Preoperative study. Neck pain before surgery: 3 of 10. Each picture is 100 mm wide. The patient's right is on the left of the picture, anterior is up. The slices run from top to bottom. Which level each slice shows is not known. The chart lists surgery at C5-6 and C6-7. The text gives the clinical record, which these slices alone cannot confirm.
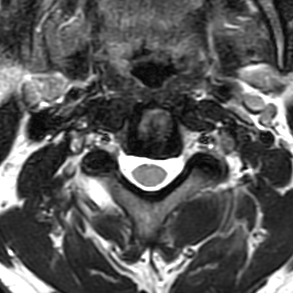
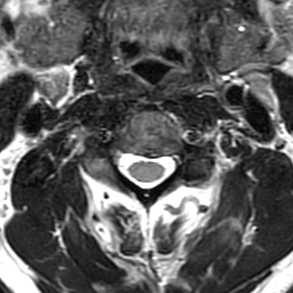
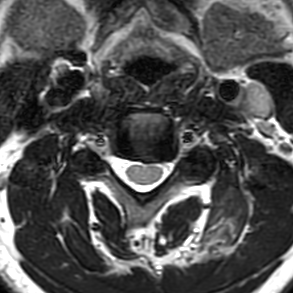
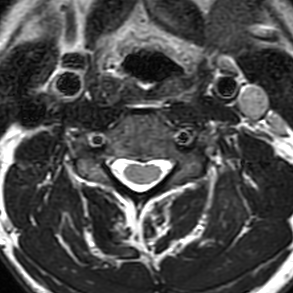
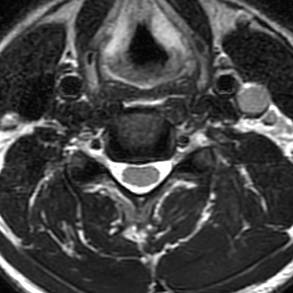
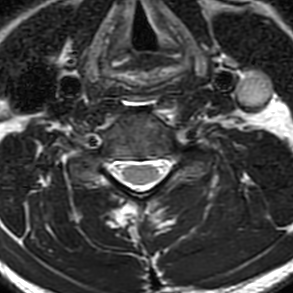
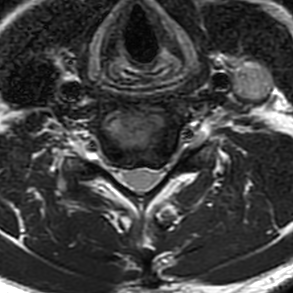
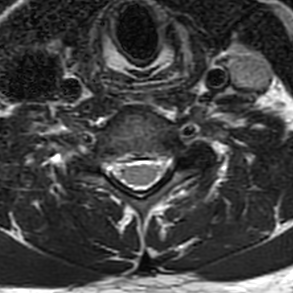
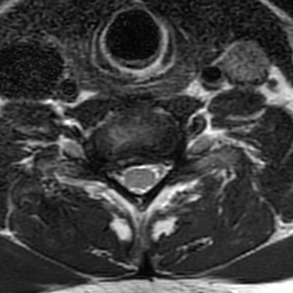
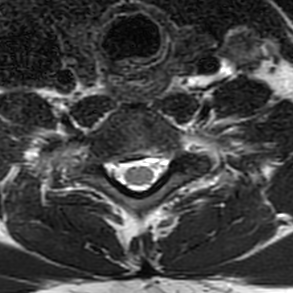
Cervical spine, T2-weighted MRI in the axial plane. Diagnosis: spondylosis of the cervical spine.